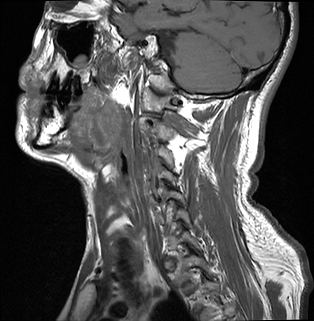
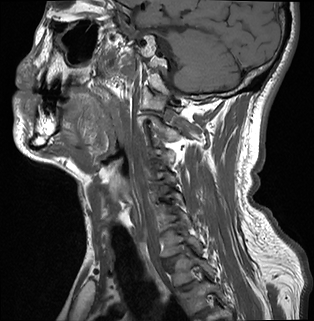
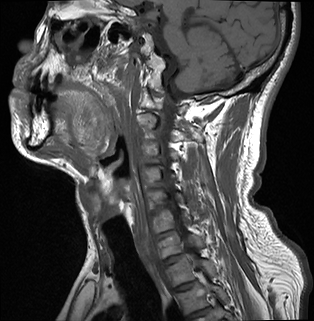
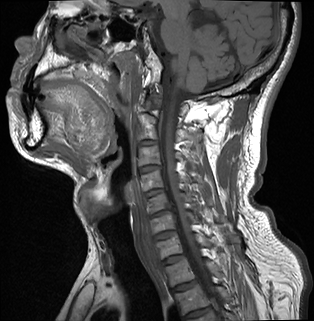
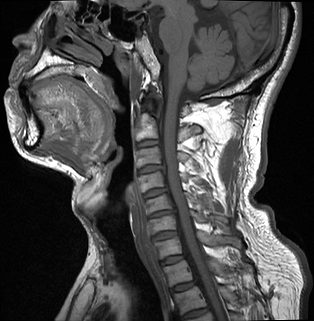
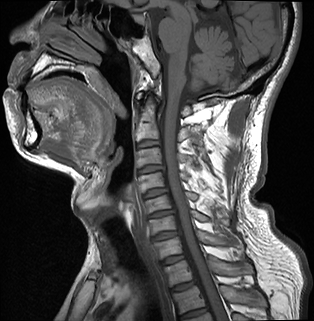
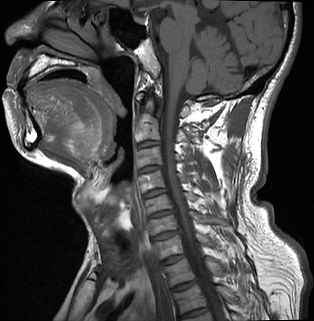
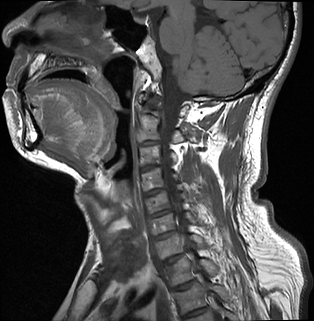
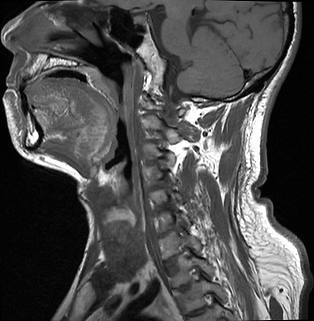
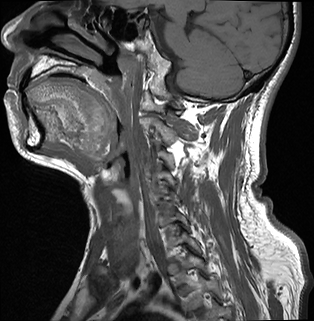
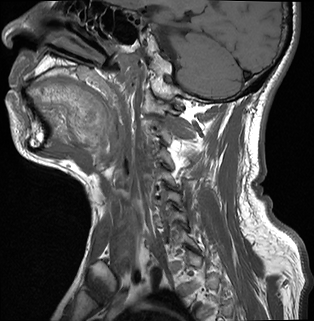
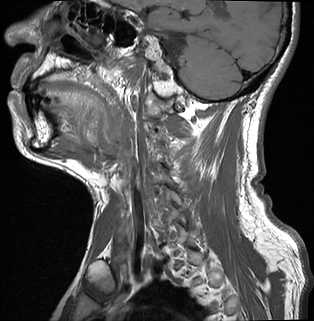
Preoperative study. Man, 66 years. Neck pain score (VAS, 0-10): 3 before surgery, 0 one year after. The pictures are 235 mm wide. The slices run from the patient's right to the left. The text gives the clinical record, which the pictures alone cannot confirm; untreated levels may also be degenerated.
Sagittal T1-weighted MRI of the cervical spine. The patient has spondylosis of the cervical spine. The treated level is C5-6. The patient went on to ACDF at C5-6.